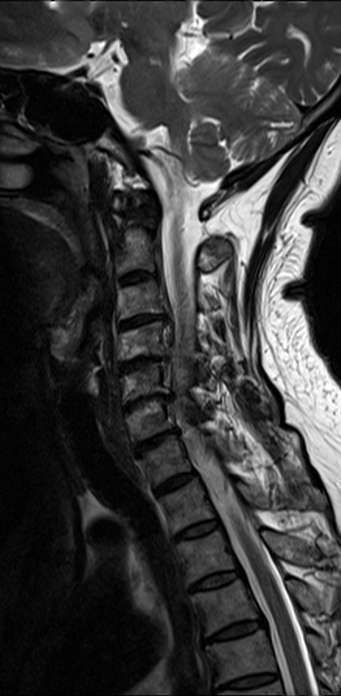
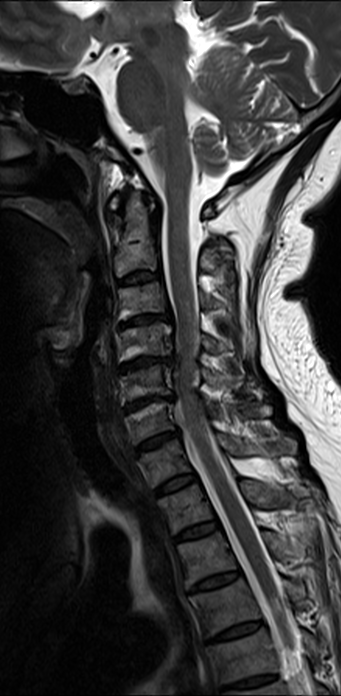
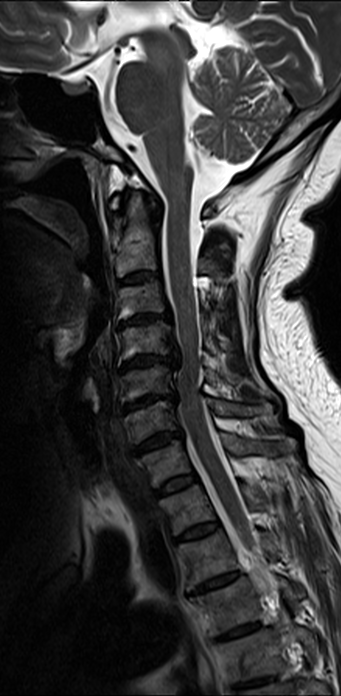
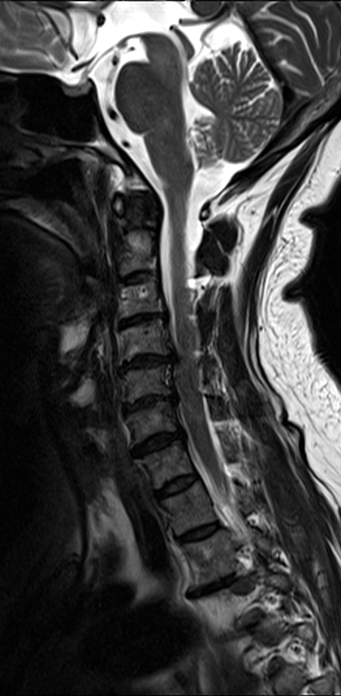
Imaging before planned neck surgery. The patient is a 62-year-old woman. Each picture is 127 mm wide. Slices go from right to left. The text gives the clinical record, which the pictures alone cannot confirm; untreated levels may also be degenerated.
T2-weighted MRI in the sagittal plane of the cervical spine. Diagnosis: spondylosis of the cervical spine. Surgery treated C4-5 and C5-6. The patient went on to ACCF of C5, which treats C4-5 and C5-6.